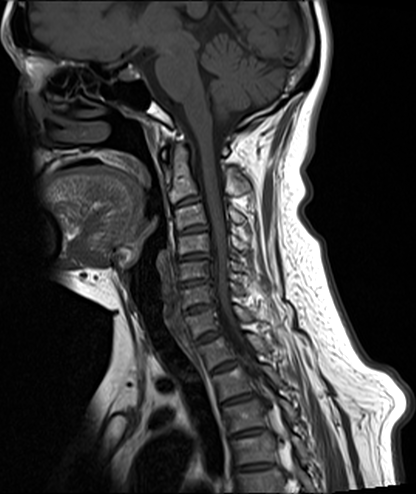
Image 1: sagittal T1 MRI.
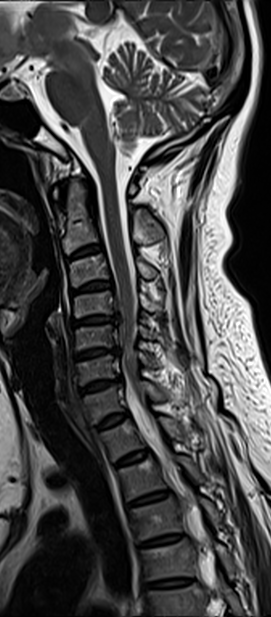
Image 2: sagittal T2 MRI.
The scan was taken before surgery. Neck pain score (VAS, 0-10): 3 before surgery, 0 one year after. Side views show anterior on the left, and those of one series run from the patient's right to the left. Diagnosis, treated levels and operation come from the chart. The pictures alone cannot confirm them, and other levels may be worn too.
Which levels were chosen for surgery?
C4-5 and C5-6.
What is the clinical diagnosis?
Symptomatic cervical spondylosis.
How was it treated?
Treatment: anterior discectomy and fusion, C4-5 and C5-6.